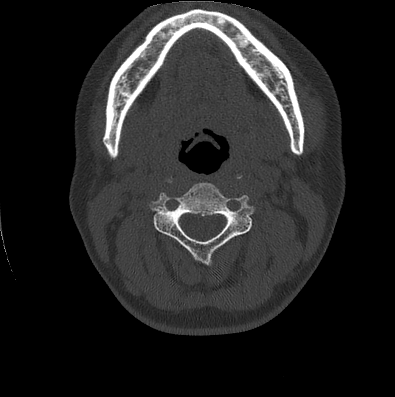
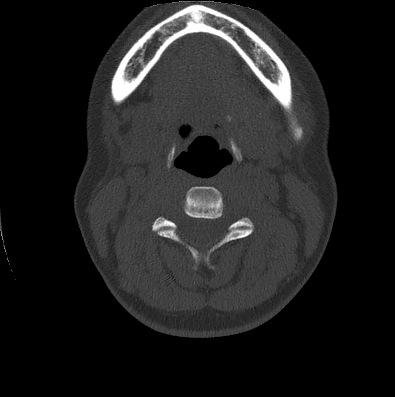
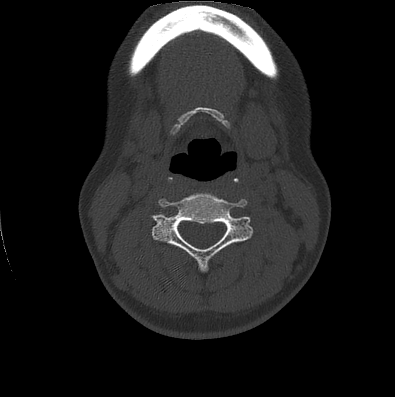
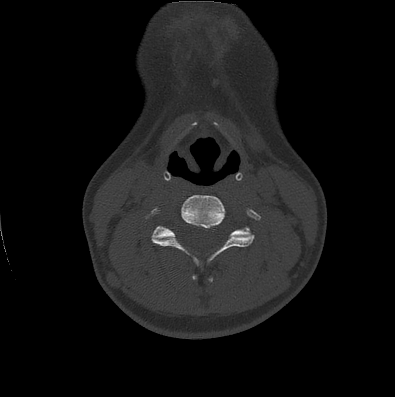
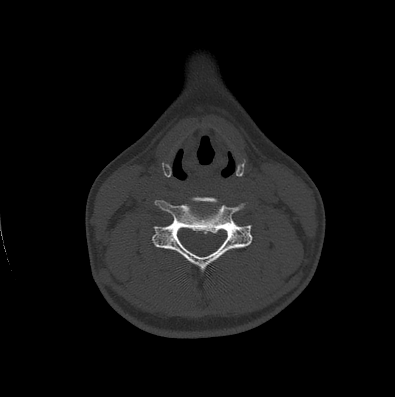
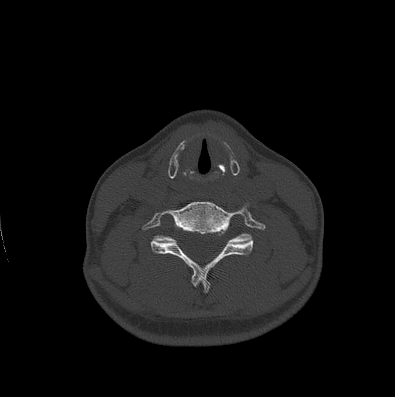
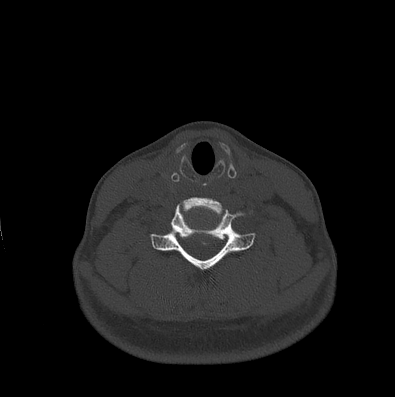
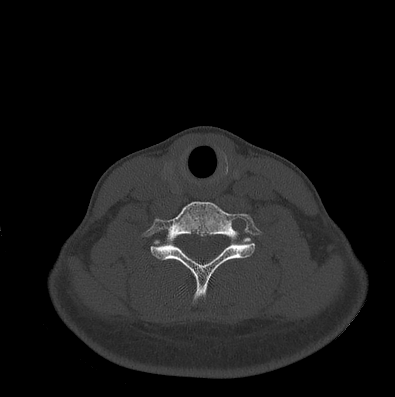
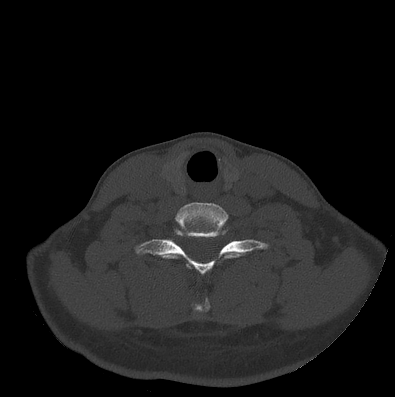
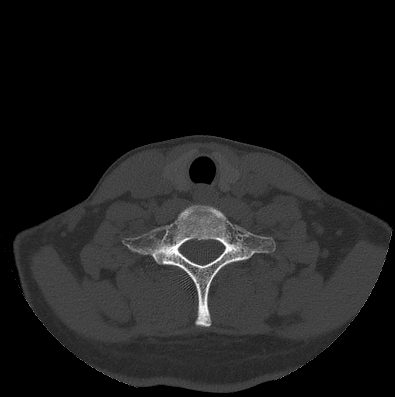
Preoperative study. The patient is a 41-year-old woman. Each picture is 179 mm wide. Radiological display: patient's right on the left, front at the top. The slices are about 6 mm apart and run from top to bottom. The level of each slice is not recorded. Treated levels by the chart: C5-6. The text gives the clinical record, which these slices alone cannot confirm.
{"study": "transverse CT", "clinical_diagnosis": "spondylosis of the cervical spine", "operation": "anterior cervical discectomy and fusion"}